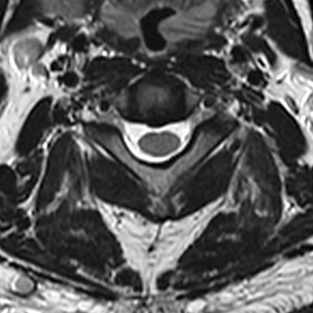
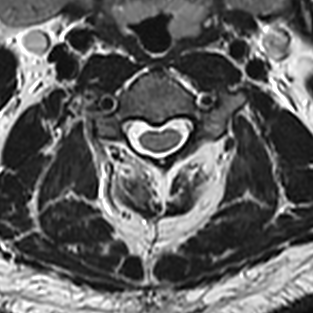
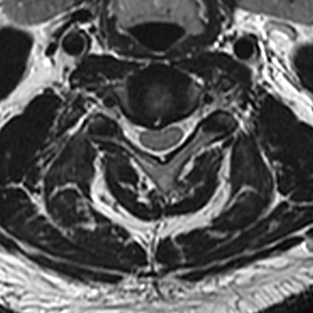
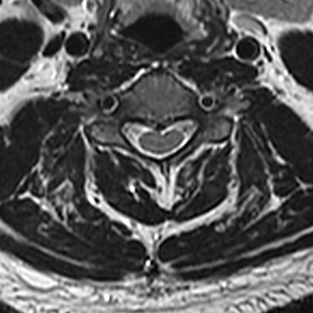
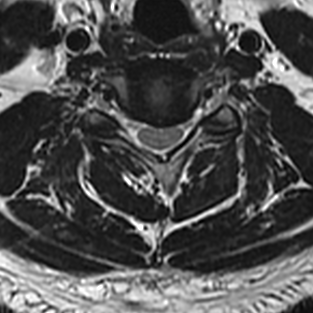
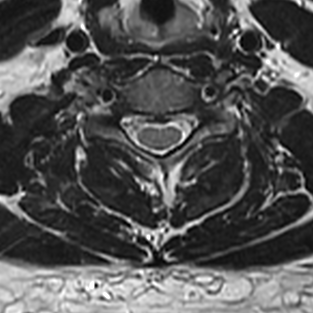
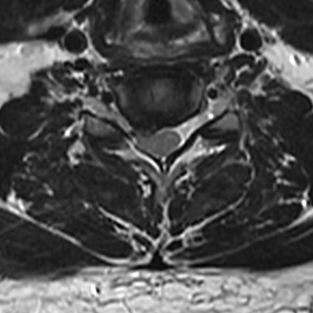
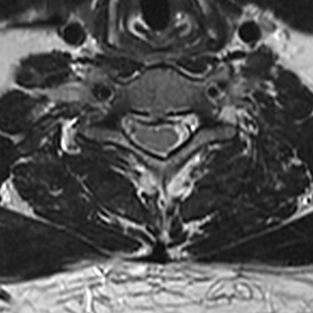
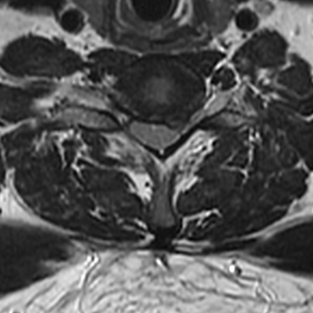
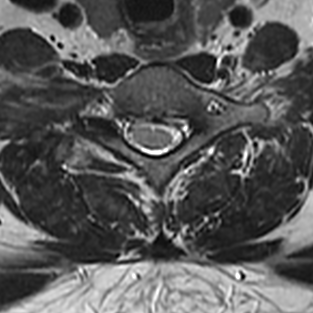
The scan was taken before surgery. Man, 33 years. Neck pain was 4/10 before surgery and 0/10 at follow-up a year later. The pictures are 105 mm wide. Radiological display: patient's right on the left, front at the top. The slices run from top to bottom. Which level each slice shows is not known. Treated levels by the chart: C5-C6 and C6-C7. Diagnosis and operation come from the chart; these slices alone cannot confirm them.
- Cervical spine, T2-weighted MRI in the axial plane.
- Diagnosis: cervical spondylosis.
- The patient went on to anterior cervical discectomy and fusion.